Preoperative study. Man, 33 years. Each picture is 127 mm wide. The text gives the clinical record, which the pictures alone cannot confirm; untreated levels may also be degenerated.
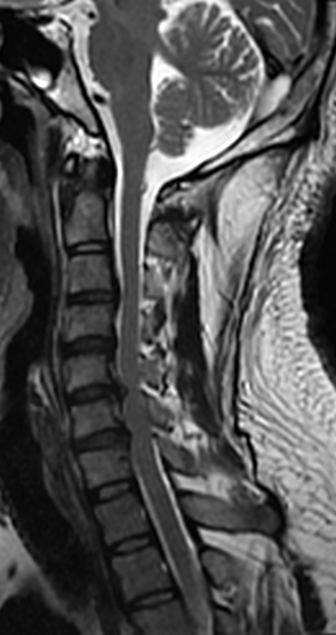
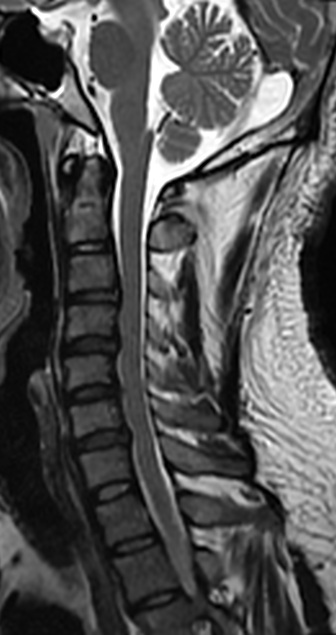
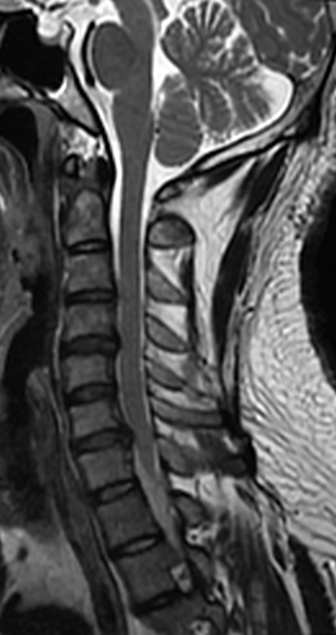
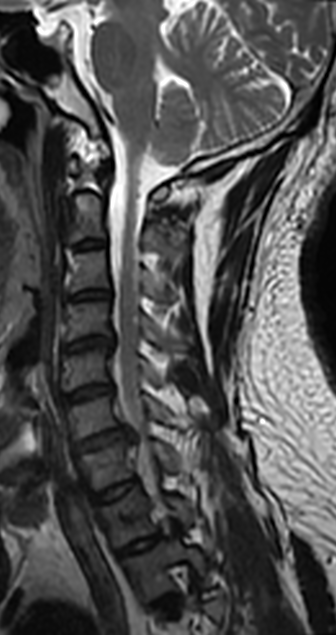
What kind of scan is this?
This is a sagittal T2-weighted MRI of the neck.
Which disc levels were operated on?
C5-C6 and C6-C7.
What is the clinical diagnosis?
Symptomatic cervical spondylosis.
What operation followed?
The patient went on to anterior cervical discectomy and fusion (ACDF) at C5-C6 and C6-C7.